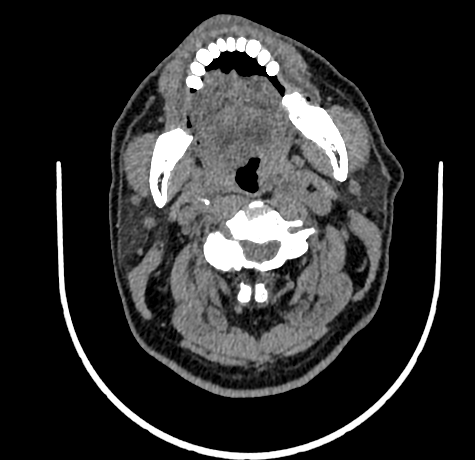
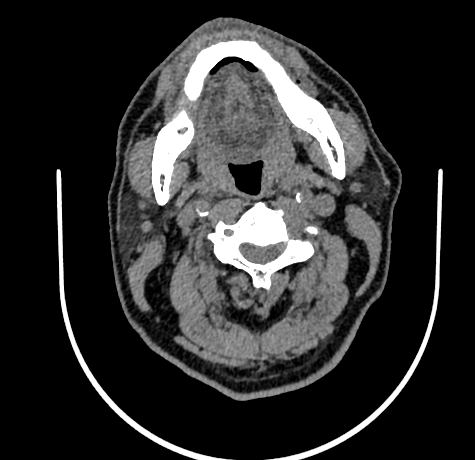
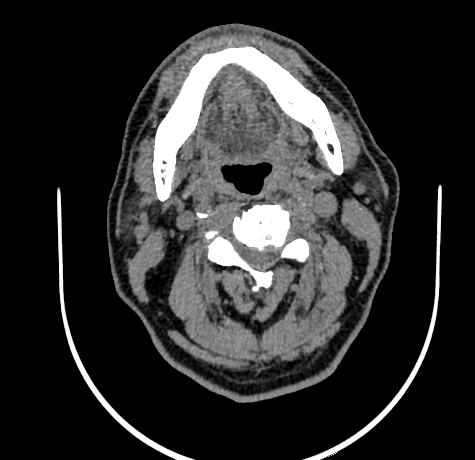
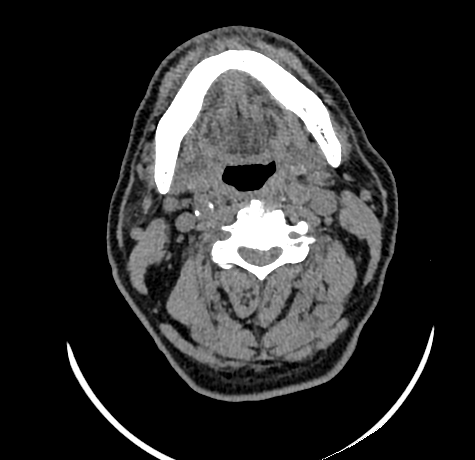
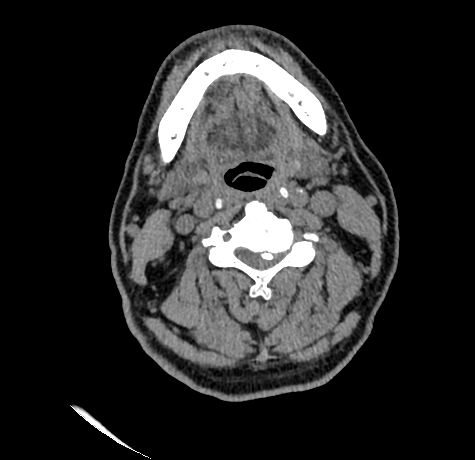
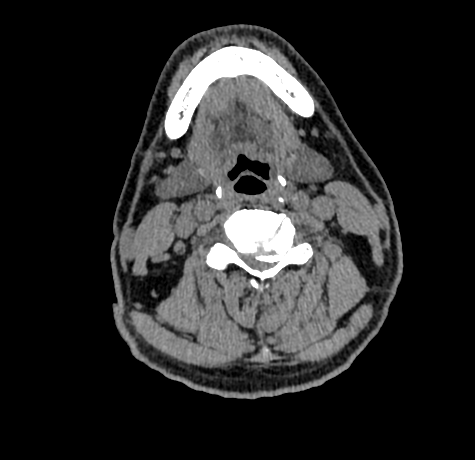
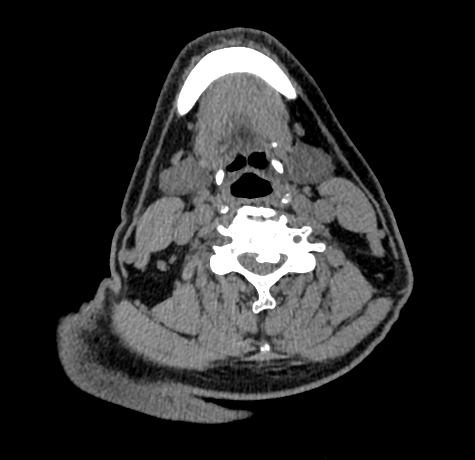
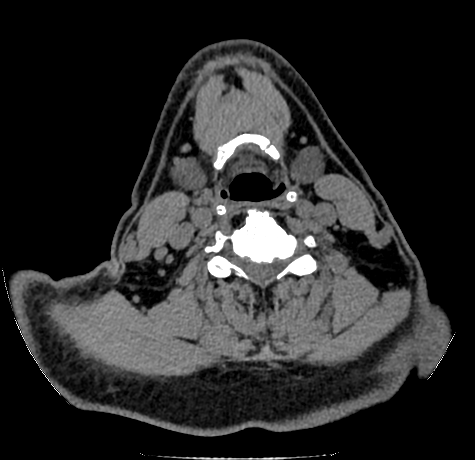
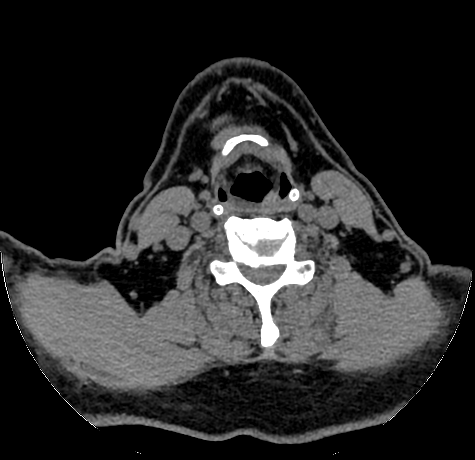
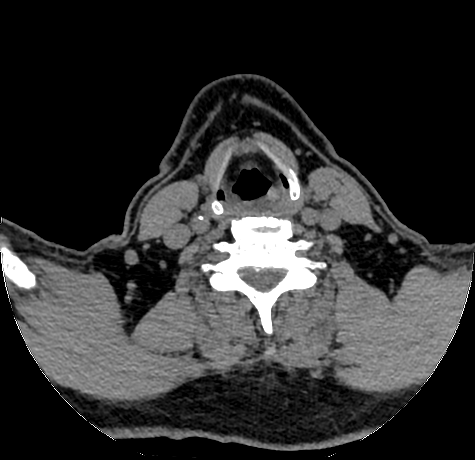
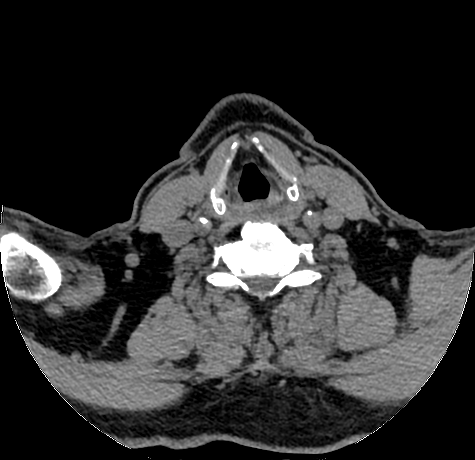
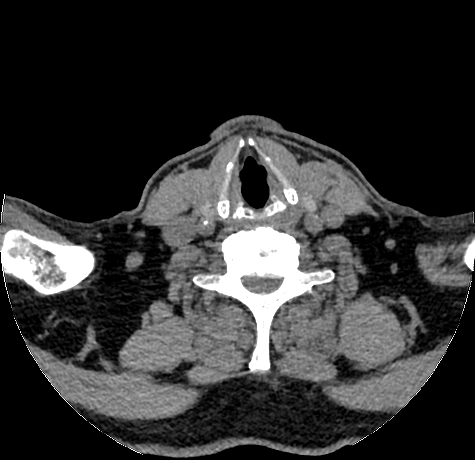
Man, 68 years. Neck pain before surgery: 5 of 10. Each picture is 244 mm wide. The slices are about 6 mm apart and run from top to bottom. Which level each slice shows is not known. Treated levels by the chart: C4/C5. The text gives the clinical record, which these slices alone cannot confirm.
Study: This is a transverse CT of the neck.
The patient has cervical spondylosis with both myelopathy and radiculopathy.